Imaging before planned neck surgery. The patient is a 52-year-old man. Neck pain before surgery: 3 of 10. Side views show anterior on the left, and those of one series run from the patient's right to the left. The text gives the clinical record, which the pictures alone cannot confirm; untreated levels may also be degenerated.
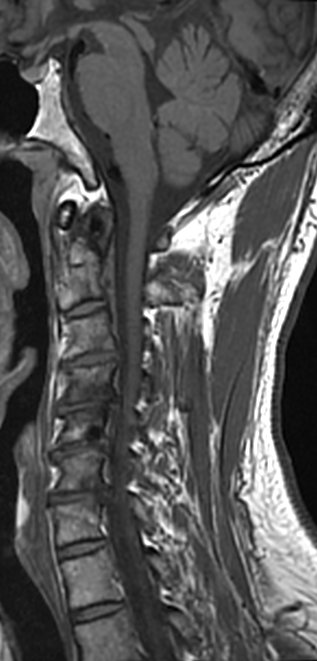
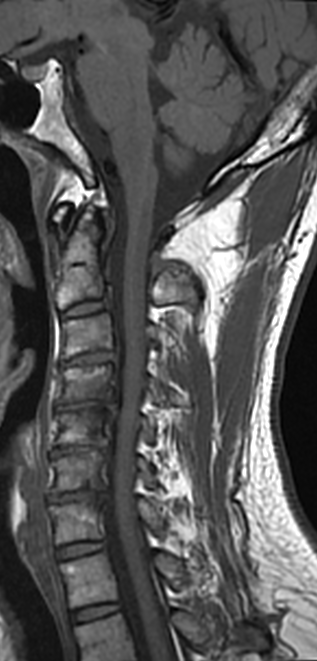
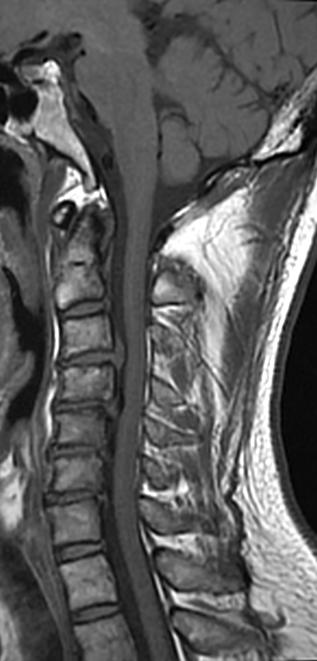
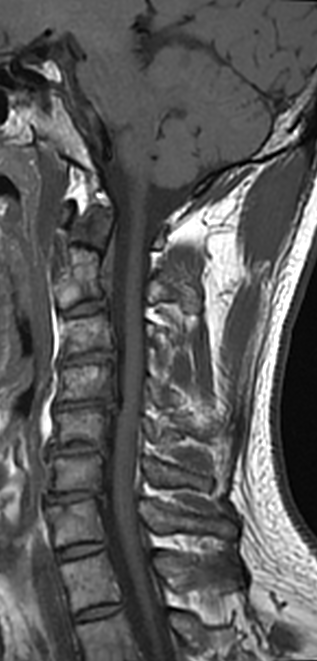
Images 1 to 4: T1-weighted MRI in the sagittal plane.
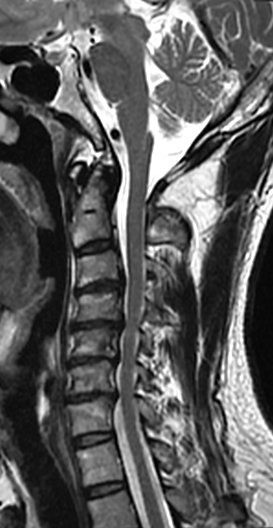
Image 5: sagittal T2 MRI.
Diagnosis: cervical spondylosis. The treated level is C4/C5. Surgery was ACDF at C4/C5.